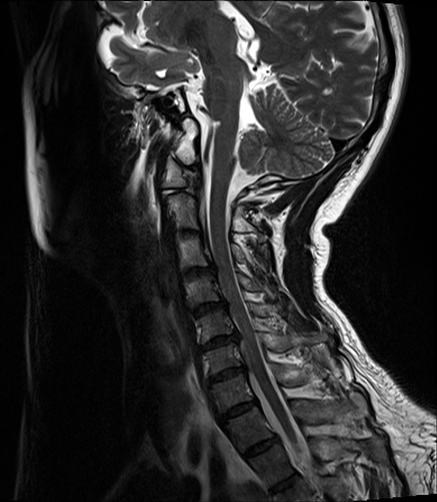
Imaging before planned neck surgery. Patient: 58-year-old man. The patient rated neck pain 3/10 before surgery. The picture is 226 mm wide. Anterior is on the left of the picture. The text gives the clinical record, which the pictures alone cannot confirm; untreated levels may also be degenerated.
Study: Cervical spine, T2-weighted MRI in the sagittal plane.
The patient has symptomatic cervical spondylosis. The treated levels are C5-C6 and C6-C7. Treatment: anterior discectomy and fusion, C5-C6 and C6-C7.